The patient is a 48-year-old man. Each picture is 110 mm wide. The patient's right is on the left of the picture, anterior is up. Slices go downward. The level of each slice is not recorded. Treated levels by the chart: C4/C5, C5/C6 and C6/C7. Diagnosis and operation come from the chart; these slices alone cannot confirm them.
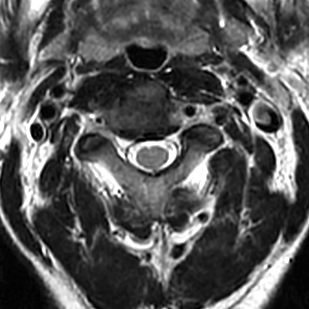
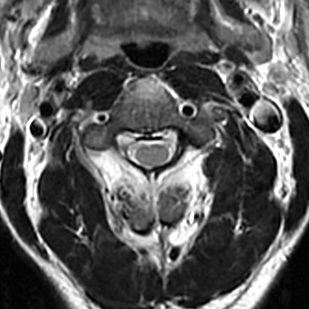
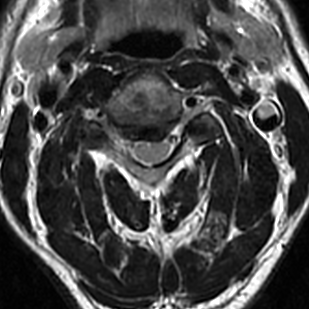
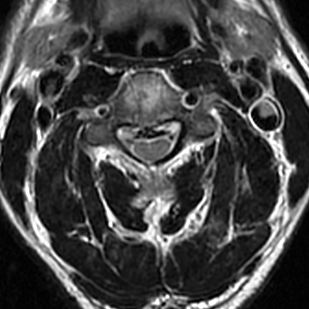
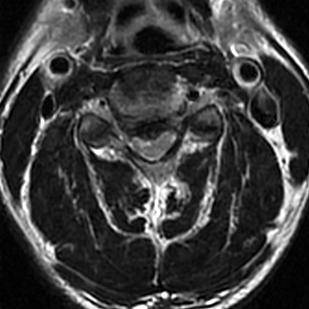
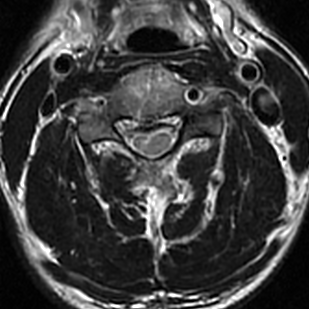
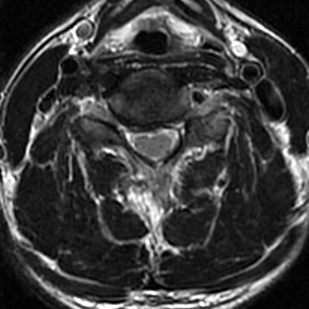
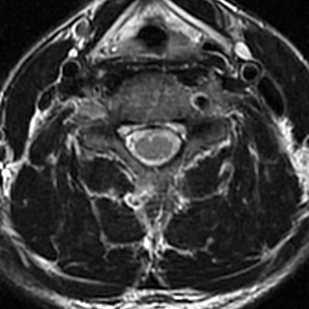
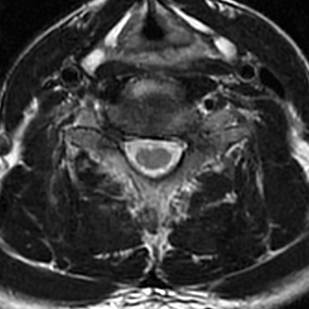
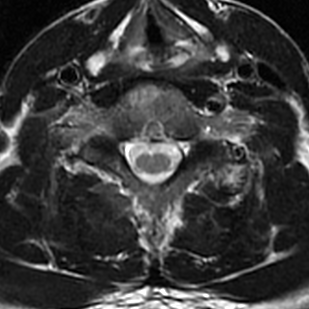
This is a transverse T2 MRI of the neck. Clinical diagnosis: cervical spondylosis.